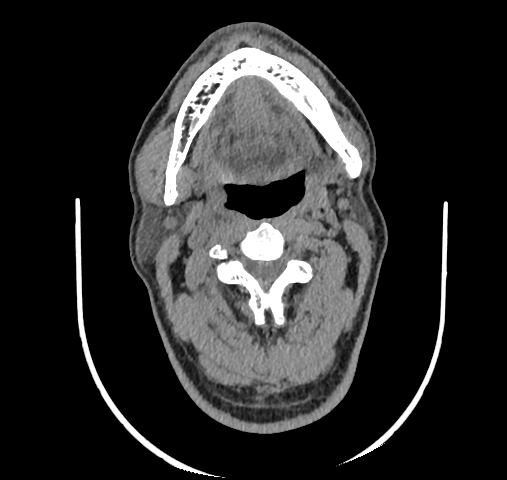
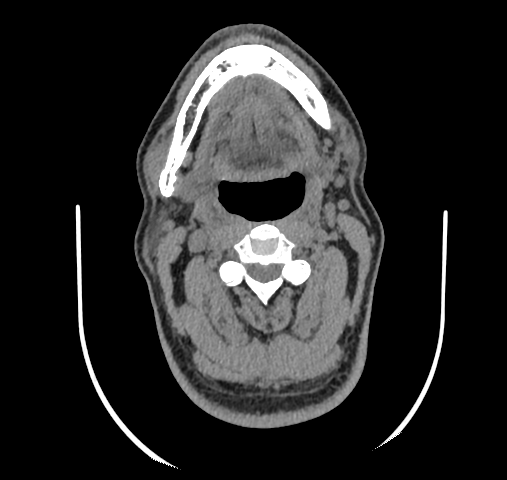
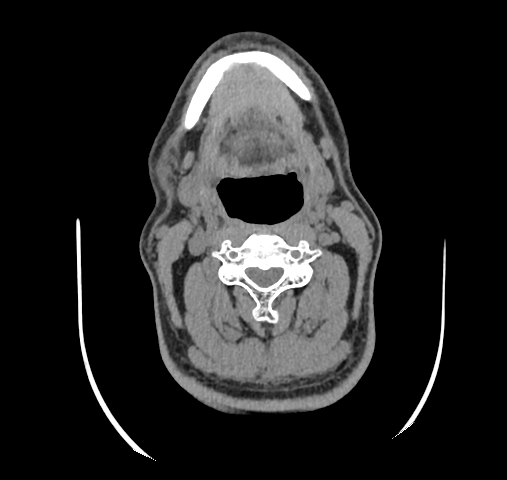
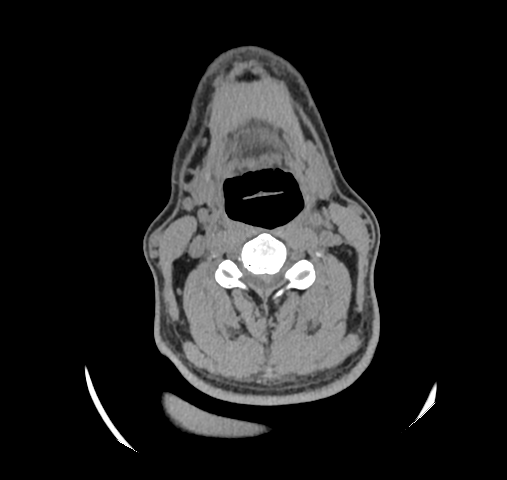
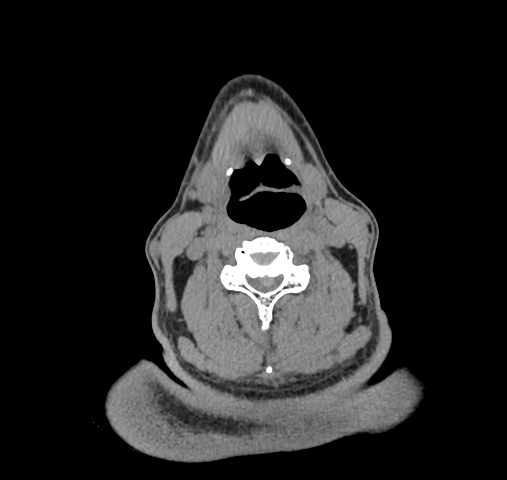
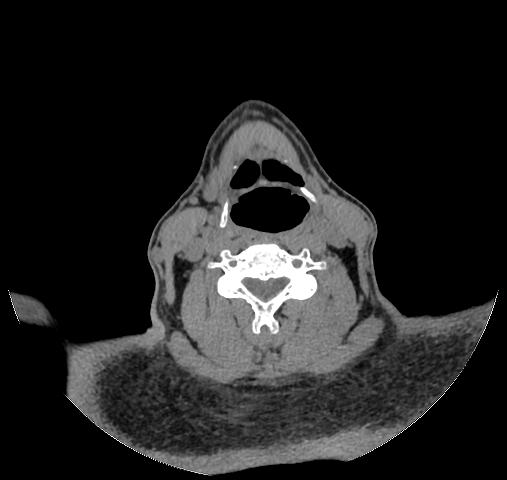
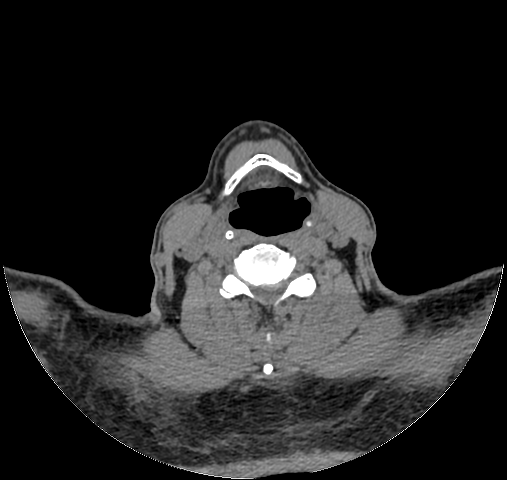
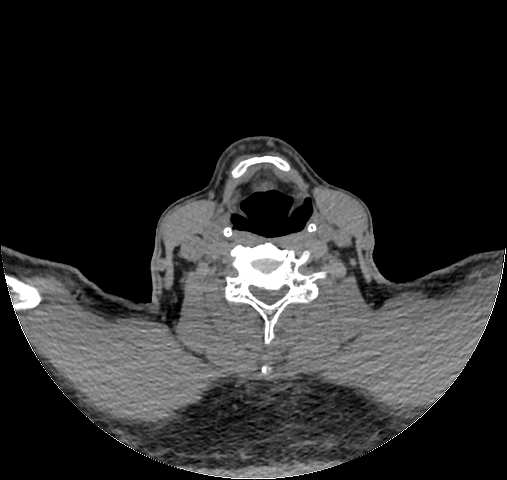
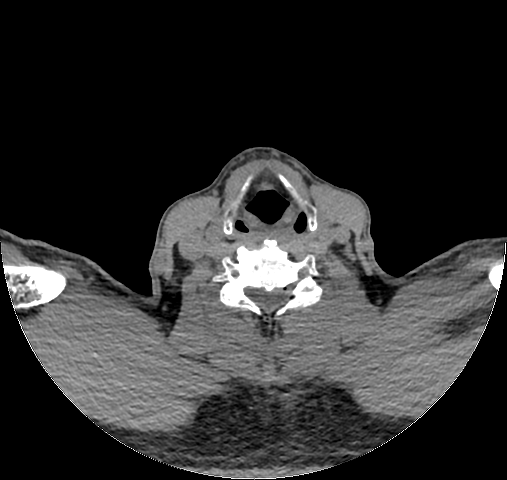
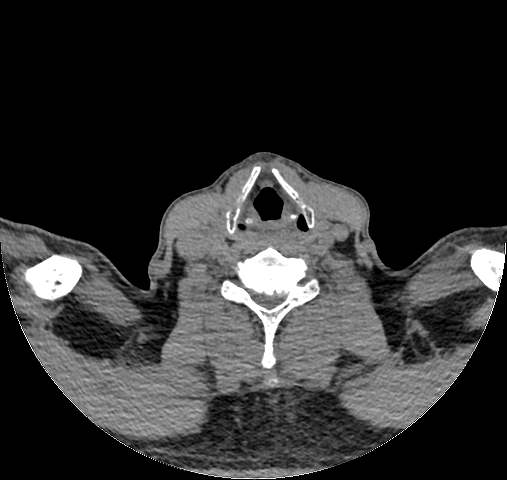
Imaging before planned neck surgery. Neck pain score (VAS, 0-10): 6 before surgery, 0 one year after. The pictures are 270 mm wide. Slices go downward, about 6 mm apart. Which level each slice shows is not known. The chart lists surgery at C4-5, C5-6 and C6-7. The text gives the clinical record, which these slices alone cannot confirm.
- This is an axial CT of the neck.
- The clinical diagnosis was cervical spondylotic myeloradiculopathy.
- Treatment: ACCF.